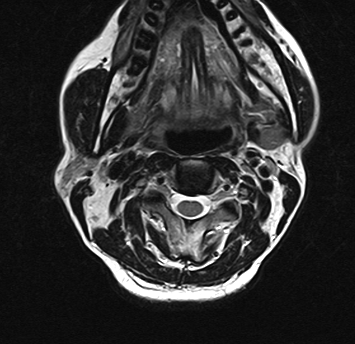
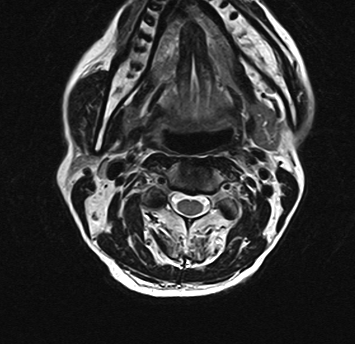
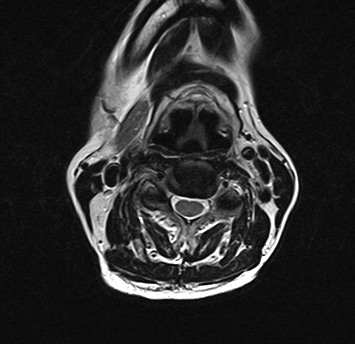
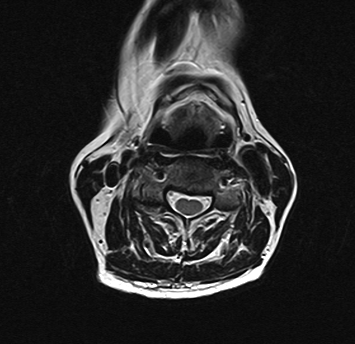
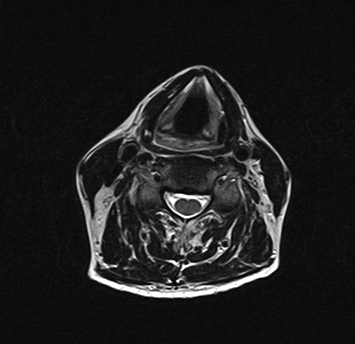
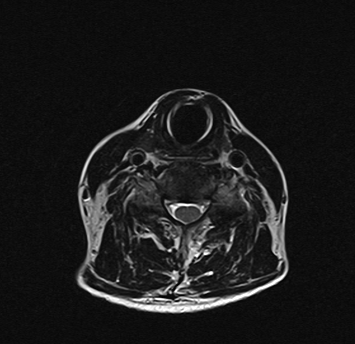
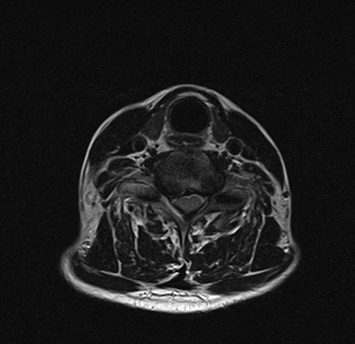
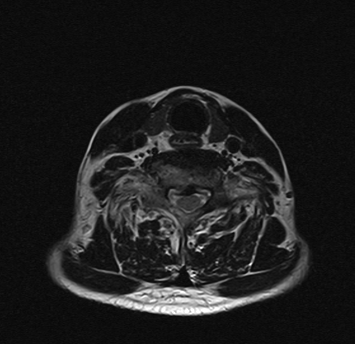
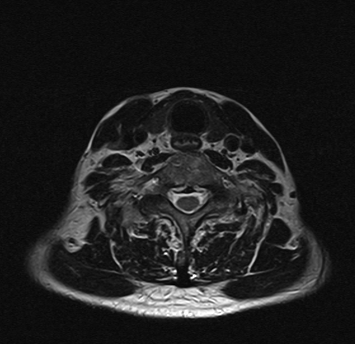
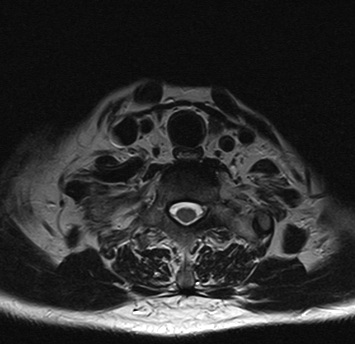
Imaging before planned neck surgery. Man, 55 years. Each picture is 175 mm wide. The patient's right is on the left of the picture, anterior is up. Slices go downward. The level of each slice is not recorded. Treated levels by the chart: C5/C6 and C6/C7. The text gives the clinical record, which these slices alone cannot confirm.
Cervical spine, transverse T2 MRI. Diagnosis: symptomatic cervical spondylosis. Surgery was anterior discectomy and fusion.